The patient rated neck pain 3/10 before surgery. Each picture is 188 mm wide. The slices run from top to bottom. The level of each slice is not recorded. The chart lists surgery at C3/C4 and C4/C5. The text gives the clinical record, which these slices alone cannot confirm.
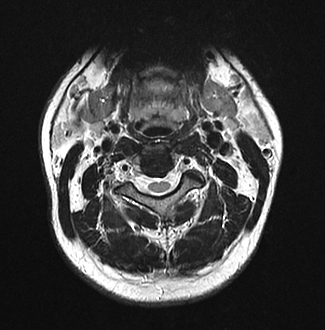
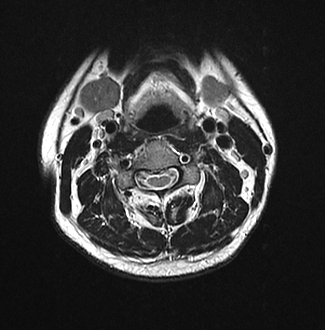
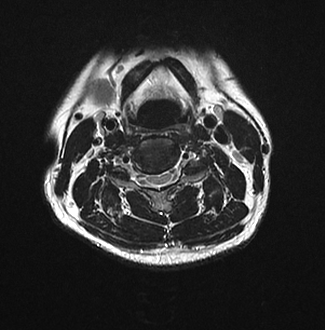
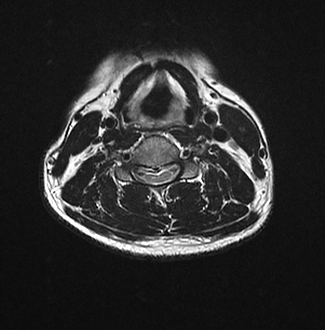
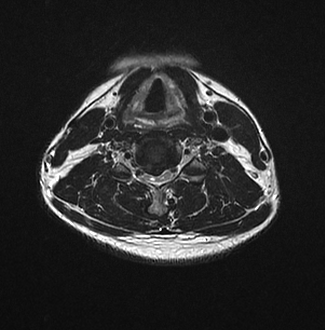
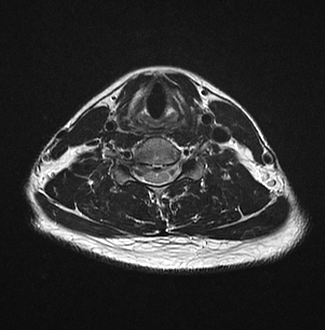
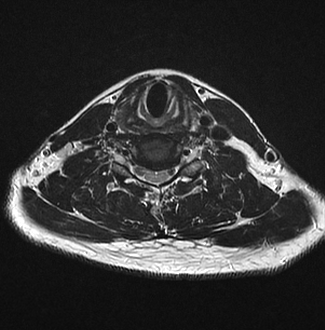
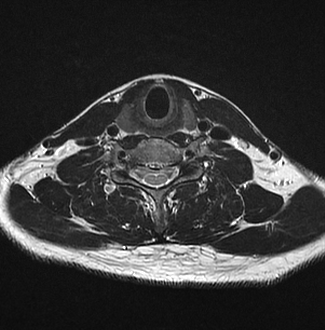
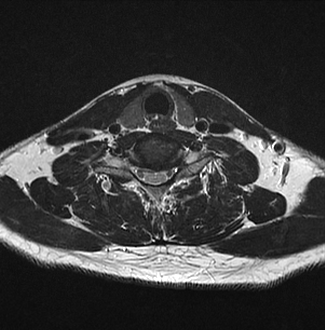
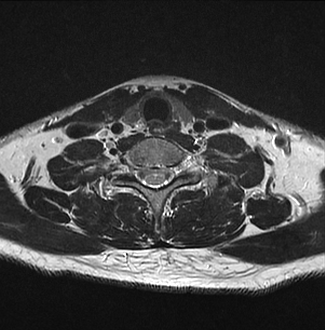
Cervical spine, T2-weighted MRI in the axial plane. The clinical diagnosis was symptomatic cervical spondylosis.